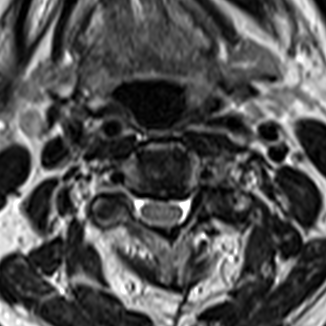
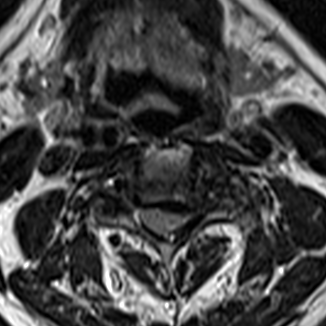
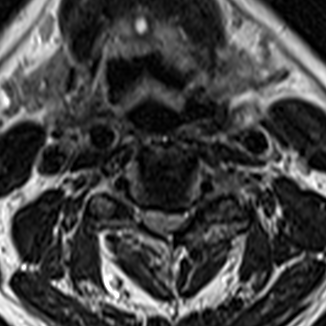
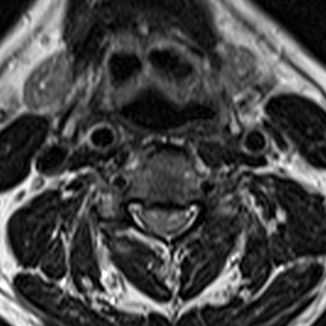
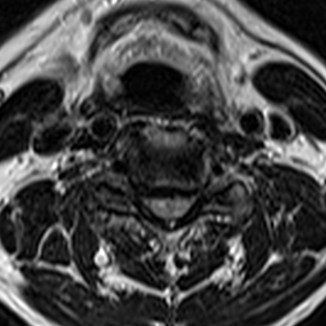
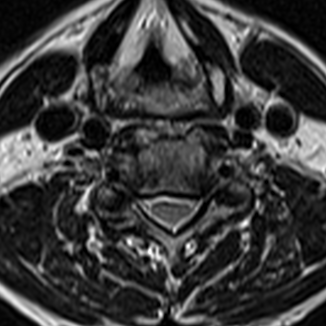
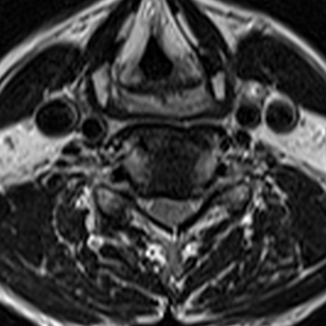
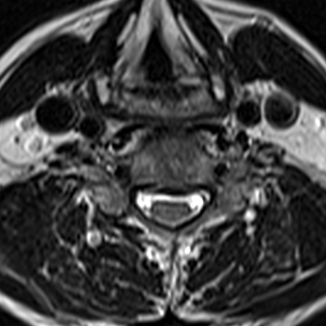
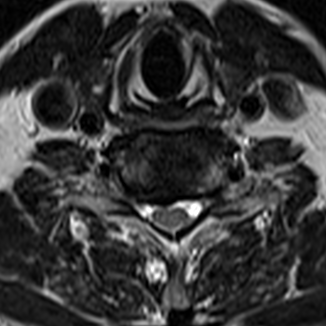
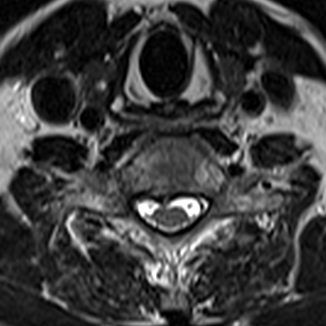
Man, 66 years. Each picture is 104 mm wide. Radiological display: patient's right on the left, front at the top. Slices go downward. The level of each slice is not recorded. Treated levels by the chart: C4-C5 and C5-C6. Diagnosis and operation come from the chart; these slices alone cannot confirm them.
Cervical spine, axial T2-weighted MRI. The clinical diagnosis was spondylosis of the cervical spine.